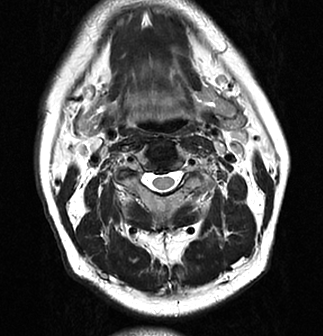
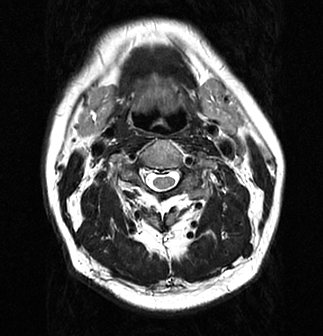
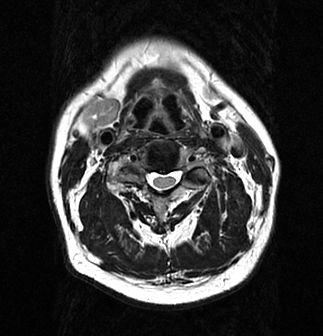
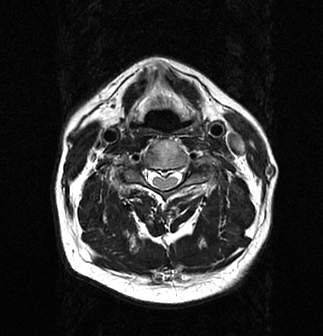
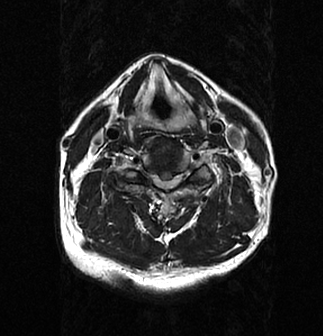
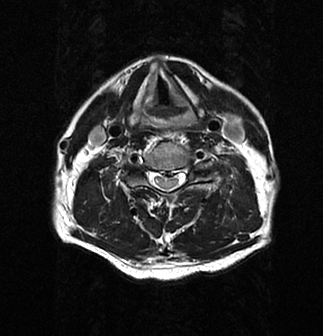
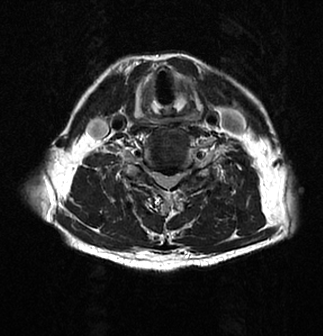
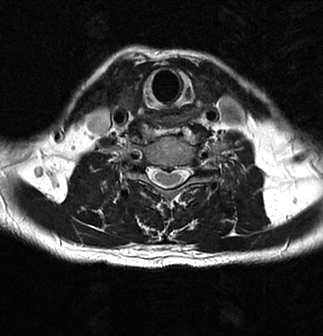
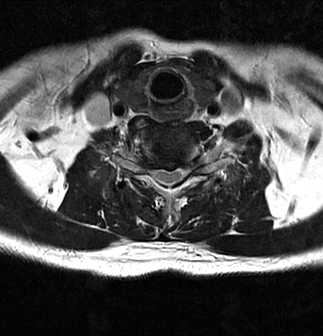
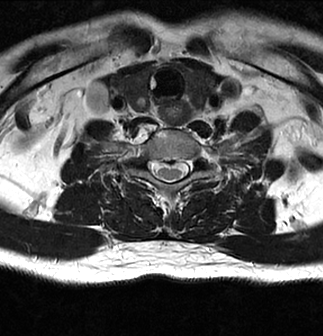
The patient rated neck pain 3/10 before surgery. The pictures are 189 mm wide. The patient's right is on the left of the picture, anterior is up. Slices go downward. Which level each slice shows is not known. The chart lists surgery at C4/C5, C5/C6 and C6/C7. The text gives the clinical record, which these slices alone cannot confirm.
- This is a T2-weighted MRI in the axial plane of the neck.
- The clinical diagnosis was symptomatic cervical spondylosis.
- The patient went on to ACDF.